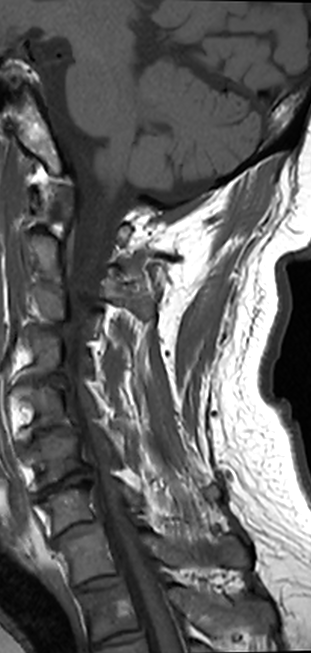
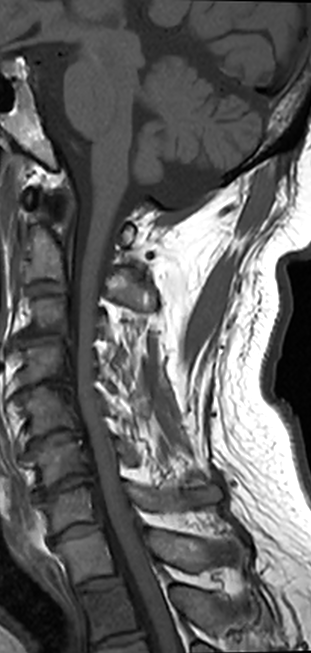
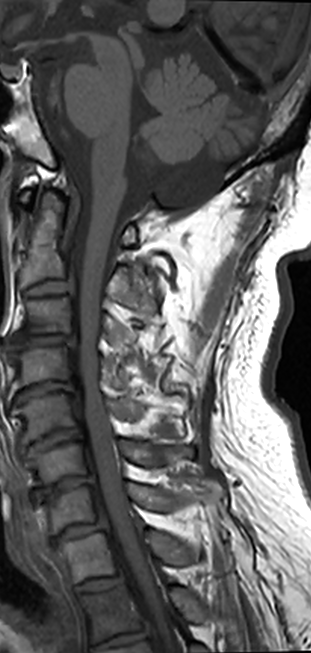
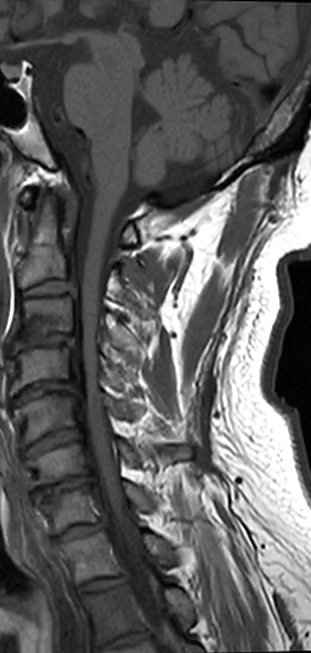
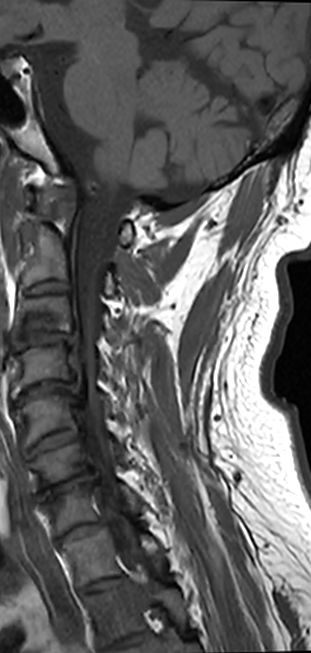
Images 1 to 5: sagittal T1 MRI.
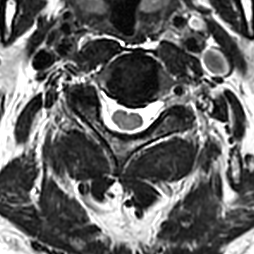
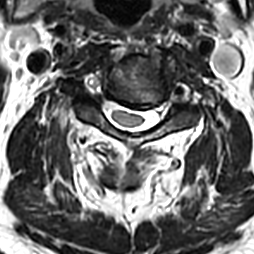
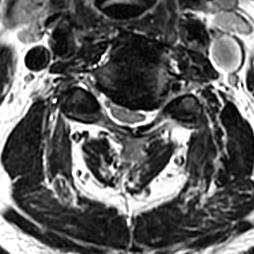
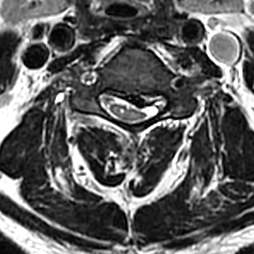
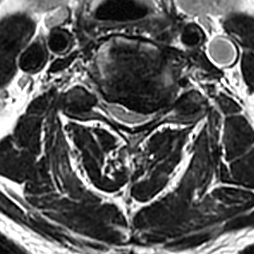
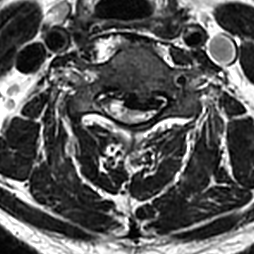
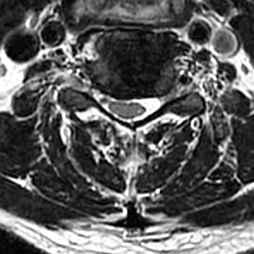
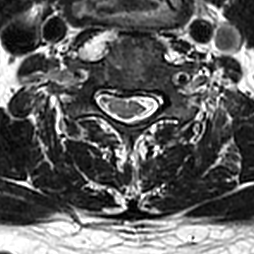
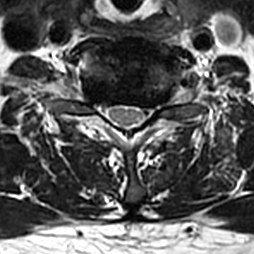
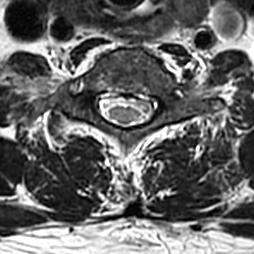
Images 6 to 15: transverse T2 MRI.
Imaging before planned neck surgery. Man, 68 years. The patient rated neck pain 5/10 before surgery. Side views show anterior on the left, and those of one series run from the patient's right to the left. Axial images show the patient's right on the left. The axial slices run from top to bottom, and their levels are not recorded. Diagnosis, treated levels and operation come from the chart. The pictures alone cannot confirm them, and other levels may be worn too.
- Diagnosis: cervical spondylosis with both myelopathy and radiculopathy.
- The treated level is C4/C5.
- The patient went on to anterior corpectomy and fusion.